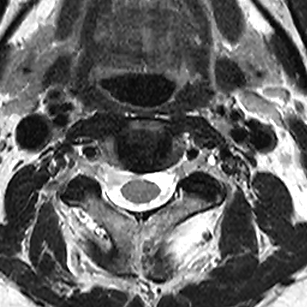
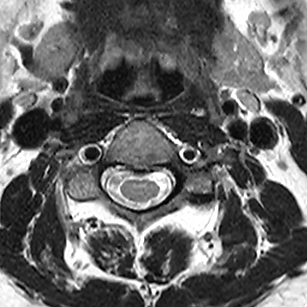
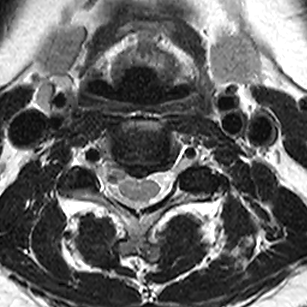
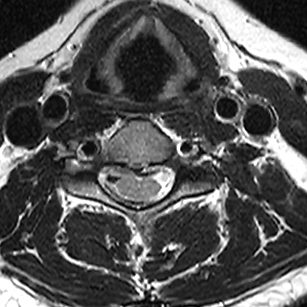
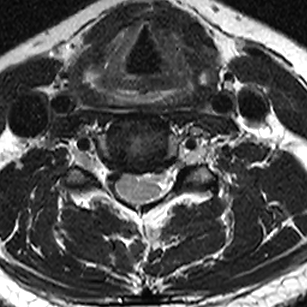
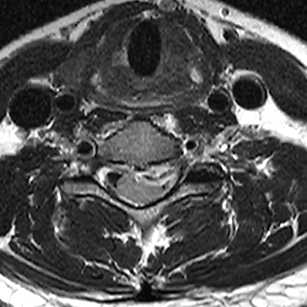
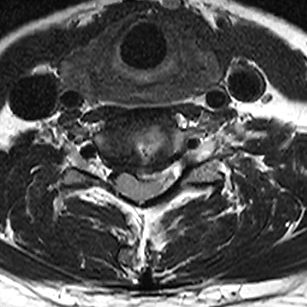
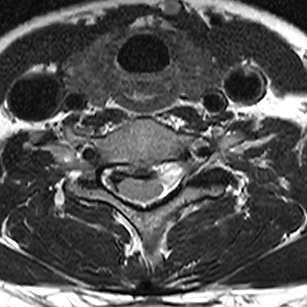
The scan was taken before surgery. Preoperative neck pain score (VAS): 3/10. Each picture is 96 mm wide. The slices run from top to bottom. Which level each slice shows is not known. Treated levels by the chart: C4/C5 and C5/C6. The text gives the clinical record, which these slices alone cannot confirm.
Transverse T2 MRI of the cervical spine. The patient has spondylosis of the cervical spine.